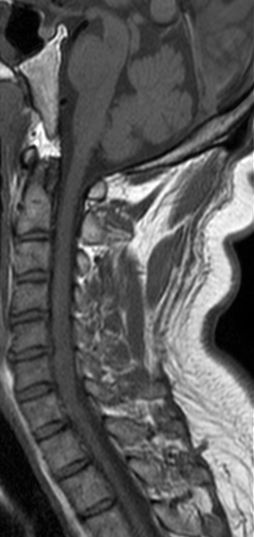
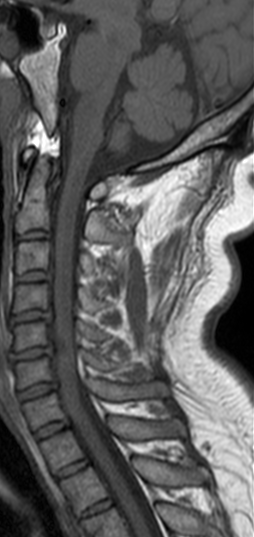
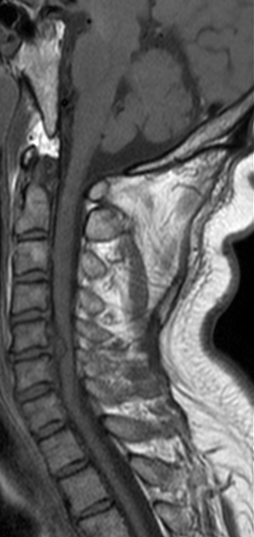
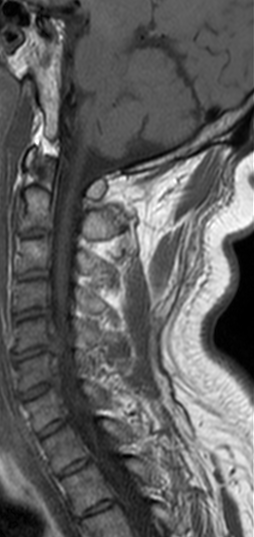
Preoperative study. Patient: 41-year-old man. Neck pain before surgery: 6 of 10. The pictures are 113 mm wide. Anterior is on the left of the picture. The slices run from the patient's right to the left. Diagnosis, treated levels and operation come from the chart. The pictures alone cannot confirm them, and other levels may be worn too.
Cervical spine, sagittal T1-weighted MRI. Diagnosis: symptomatic cervical spondylosis. One disc level was treated: C5/C6. Surgery was ACDF at C5/C6.